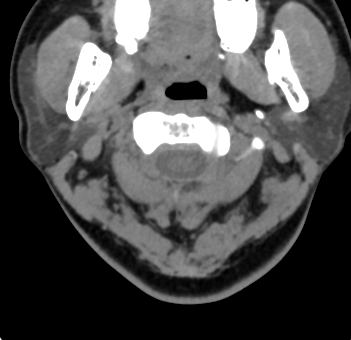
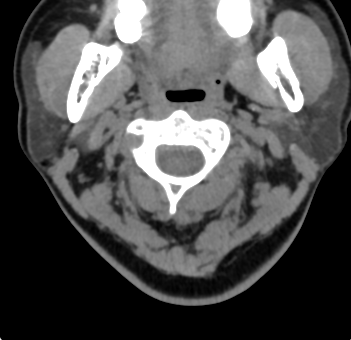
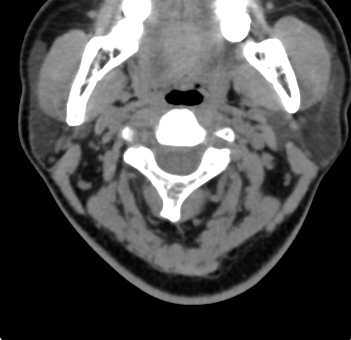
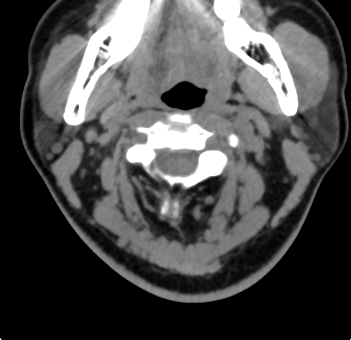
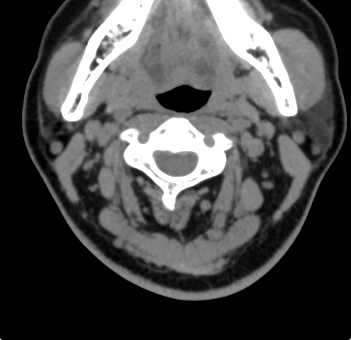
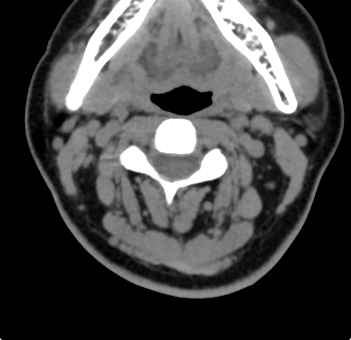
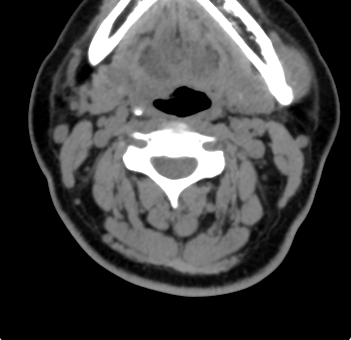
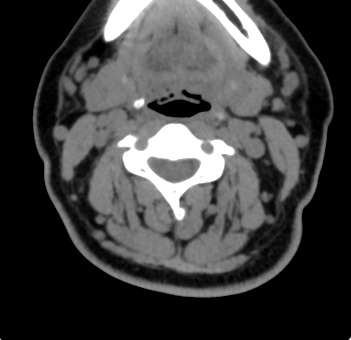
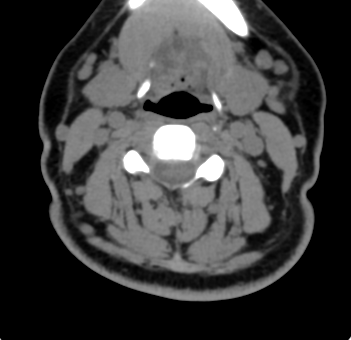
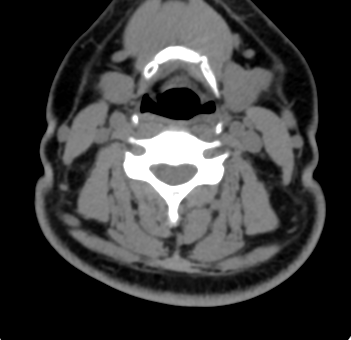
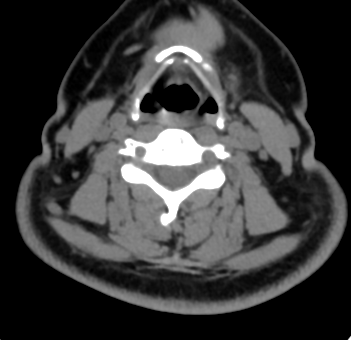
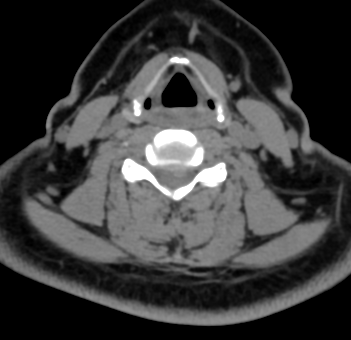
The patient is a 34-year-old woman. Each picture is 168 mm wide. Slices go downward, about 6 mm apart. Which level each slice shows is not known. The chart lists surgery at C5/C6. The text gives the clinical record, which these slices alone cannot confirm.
Cervical spine, axial CT in a soft-tissue window. Clinical diagnosis: symptomatic cervical spondylosis. Treatment: ACDF.